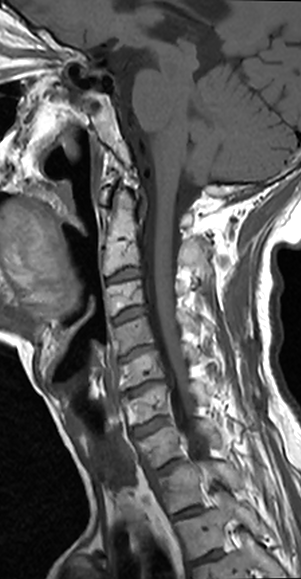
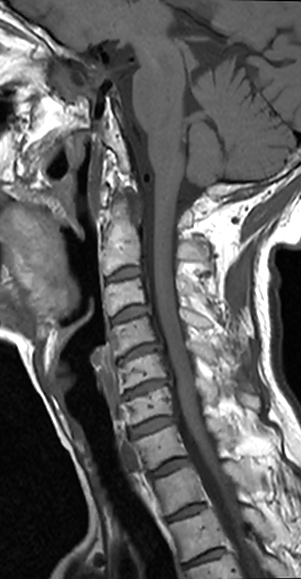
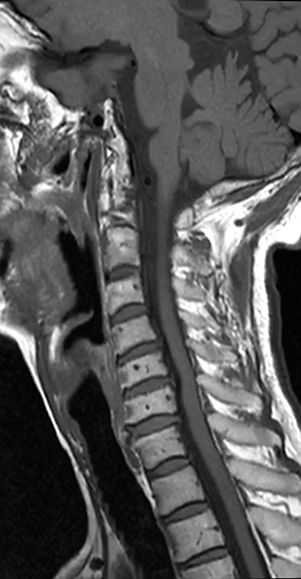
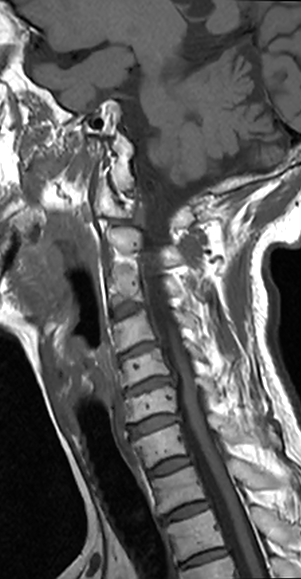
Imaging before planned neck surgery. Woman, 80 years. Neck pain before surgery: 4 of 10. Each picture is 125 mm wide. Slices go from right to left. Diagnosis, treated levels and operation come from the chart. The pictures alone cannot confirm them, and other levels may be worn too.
Sagittal T1-weighted MRI of the cervical spine. The patient has cervical spondylosis. One disc level was treated: C5-6. Treatment: anterior cervical discectomy and fusion, C5-6.